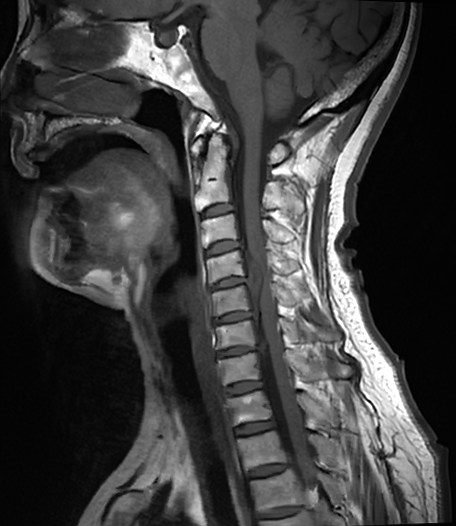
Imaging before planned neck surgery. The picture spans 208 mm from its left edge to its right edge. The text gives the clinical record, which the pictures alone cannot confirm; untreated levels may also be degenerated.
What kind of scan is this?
Cervical spine, sagittal T1 MRI.
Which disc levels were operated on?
C4-C5.
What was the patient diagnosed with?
Spondylosis of the cervical spine.
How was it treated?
Treatment: anterior cervical discectomy and fusion (ACDF), C4-C5.